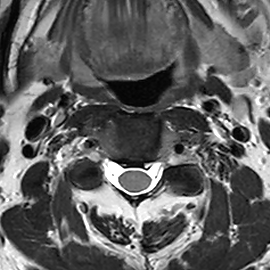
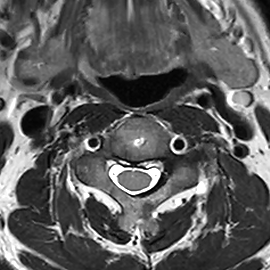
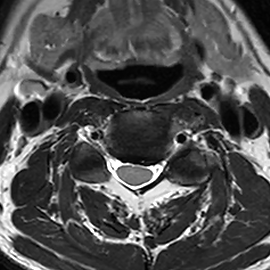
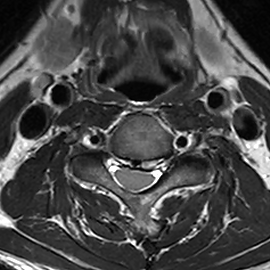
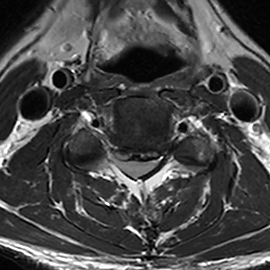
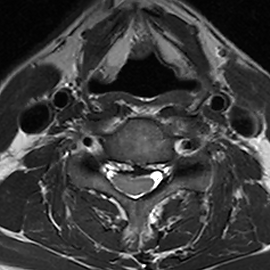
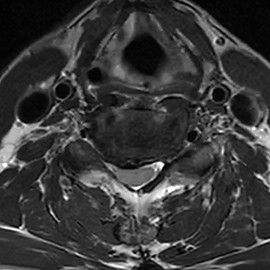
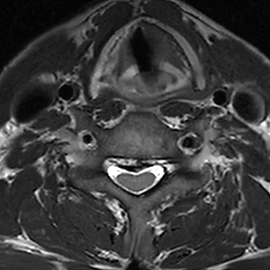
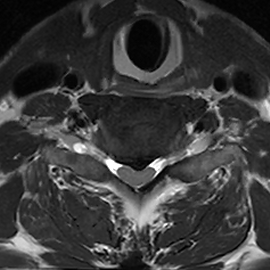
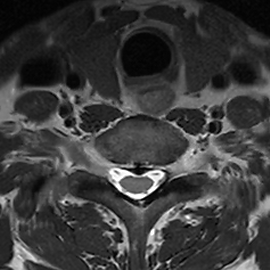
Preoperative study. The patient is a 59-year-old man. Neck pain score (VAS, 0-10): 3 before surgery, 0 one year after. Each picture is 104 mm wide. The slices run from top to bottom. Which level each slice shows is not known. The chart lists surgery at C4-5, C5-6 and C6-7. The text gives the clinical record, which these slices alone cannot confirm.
Study: Transverse T2 MRI of the cervical spine.
Clinical diagnosis: spondylosis of the cervical spine. The patient went on to anterior cervical discectomy and fusion.